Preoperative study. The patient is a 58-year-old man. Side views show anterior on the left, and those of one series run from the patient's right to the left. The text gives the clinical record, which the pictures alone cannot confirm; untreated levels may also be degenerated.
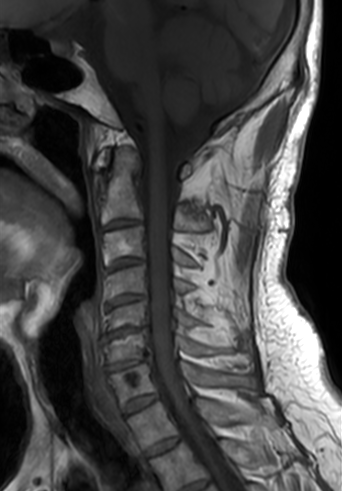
Image 1: sagittal T1-weighted MRI.
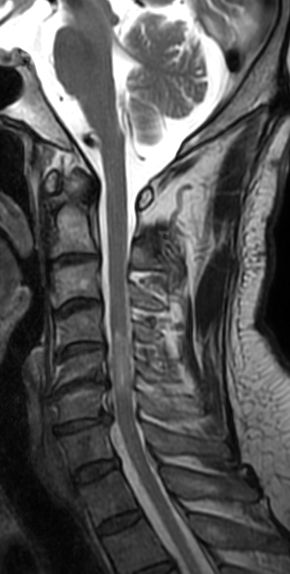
Image 2: T2-weighted MRI in the sagittal plane.
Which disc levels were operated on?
C4/C5, C5/C6 and C6/C7.
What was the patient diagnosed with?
Cervical spondylosis.
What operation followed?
The patient went on to anterior cervical discectomy and fusion (ACDF) at C4/C5, C5/C6 and C6/C7.